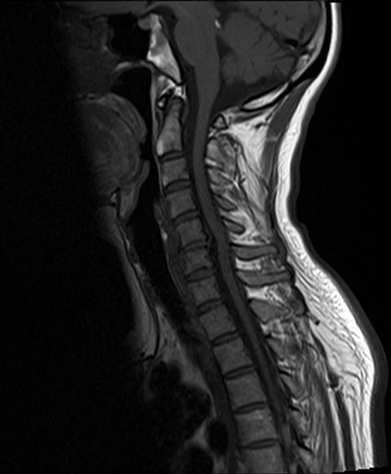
Image 1: sagittal T1 MRI.
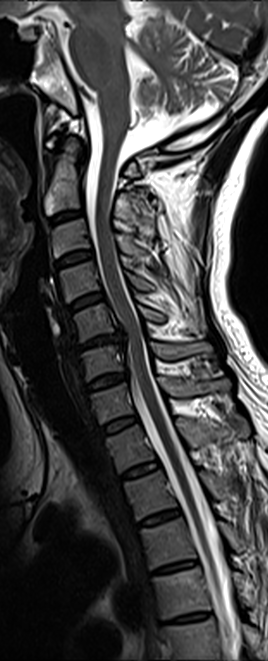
Image 2: sagittal T2-weighted MRI.
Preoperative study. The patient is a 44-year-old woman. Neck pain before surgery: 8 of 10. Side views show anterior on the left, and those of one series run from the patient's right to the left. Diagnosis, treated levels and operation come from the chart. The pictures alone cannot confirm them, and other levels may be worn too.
The clinical diagnosis was spondylosis of the cervical spine. One disc level was treated: C5-C6. Surgery was anterior cervical discectomy and fusion (ACDF) at C5-C6.